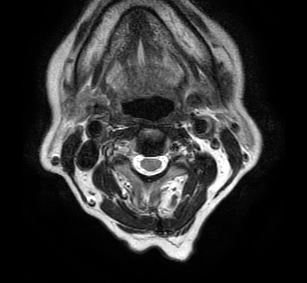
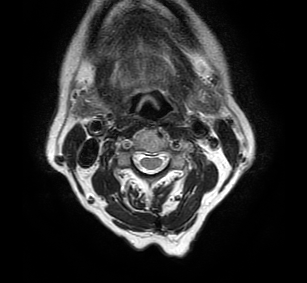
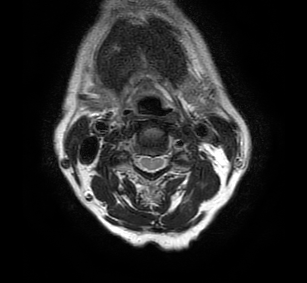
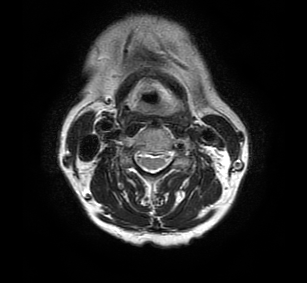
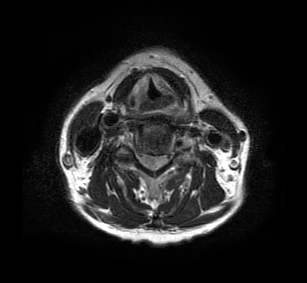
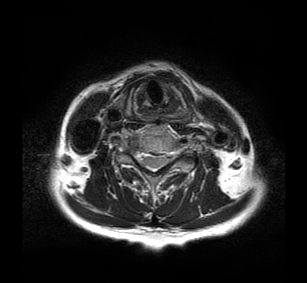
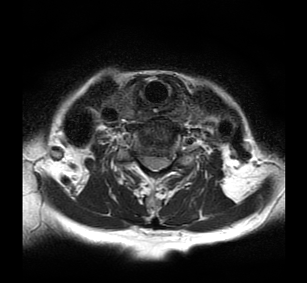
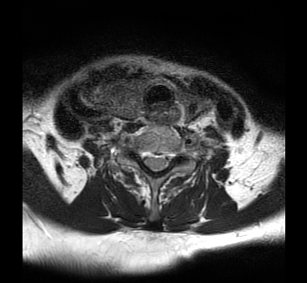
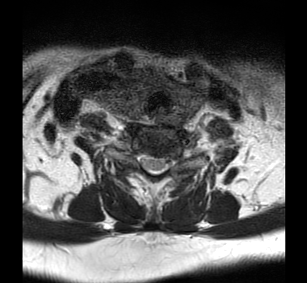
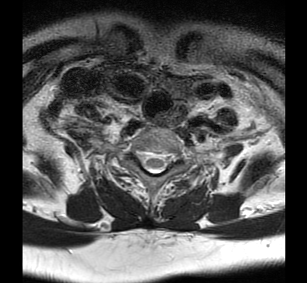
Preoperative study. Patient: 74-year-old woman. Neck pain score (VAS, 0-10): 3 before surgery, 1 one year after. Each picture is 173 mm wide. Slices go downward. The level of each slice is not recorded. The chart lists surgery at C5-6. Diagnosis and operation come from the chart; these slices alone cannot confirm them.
This is a transverse T2 MRI of the neck. The clinical diagnosis was cervical spondylosis. The patient went on to anterior cervical discectomy and fusion.